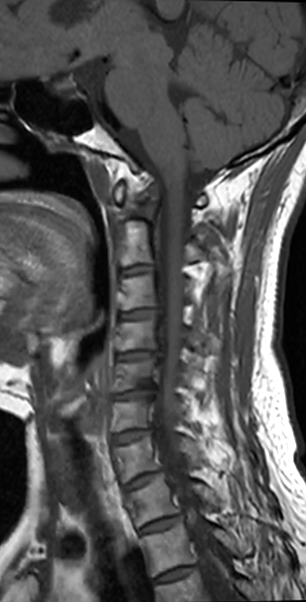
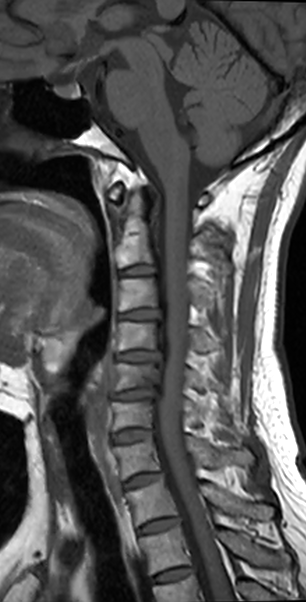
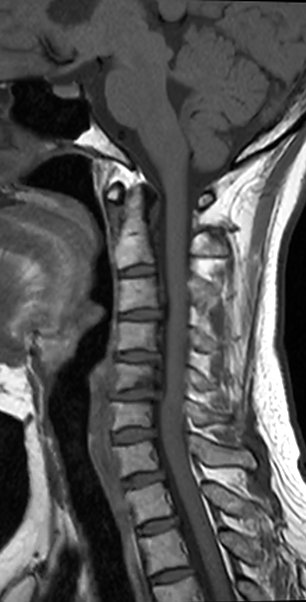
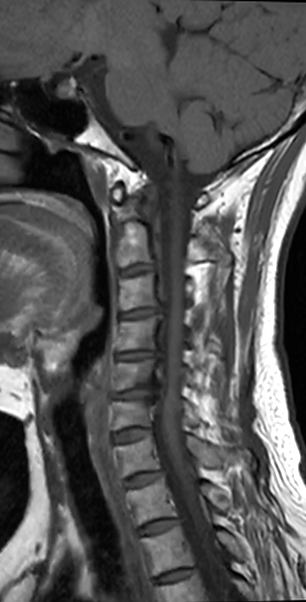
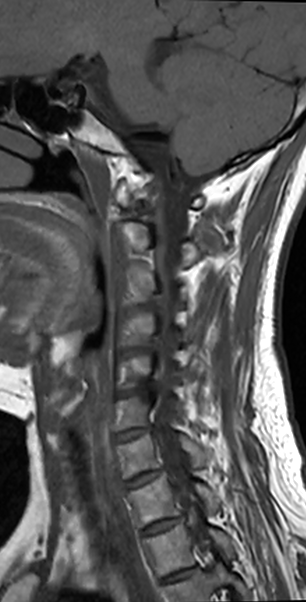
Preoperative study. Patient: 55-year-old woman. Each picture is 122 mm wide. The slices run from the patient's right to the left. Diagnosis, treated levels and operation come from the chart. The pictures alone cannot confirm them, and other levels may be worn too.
Cervical spine, sagittal T1 MRI. Clinical diagnosis: cervical spondylosis. Surgery treated C3-C4, C4-C5 and C5-C6. The patient went on to anterior cervical discectomy and fusion at C3-C4, C4-C5 and C5-C6.